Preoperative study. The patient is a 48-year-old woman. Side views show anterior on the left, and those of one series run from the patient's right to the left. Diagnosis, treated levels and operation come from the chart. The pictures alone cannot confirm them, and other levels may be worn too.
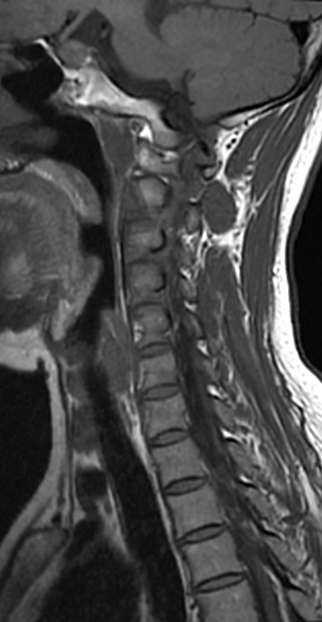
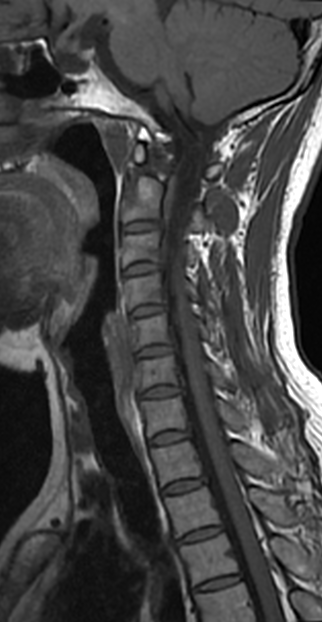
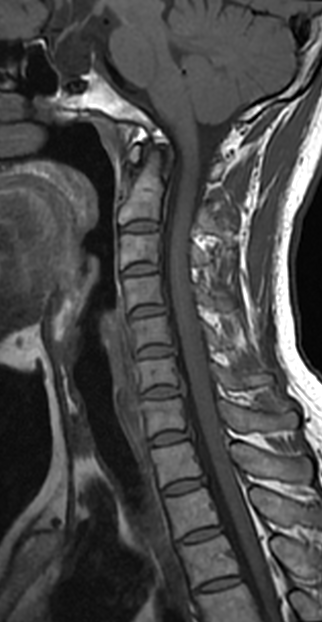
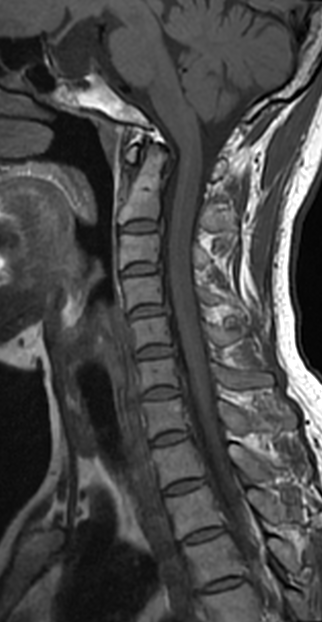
Images 1 to 4: sagittal T1 MRI.
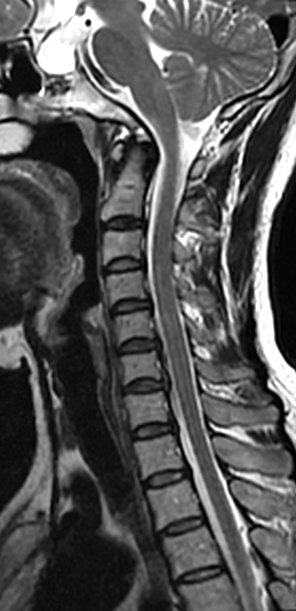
Image 5: sagittal T2 MRI.
The patient has cervical spondylosis. The levels chosen for surgery are C5-6 and C6-7. Surgery was ACDF at C5-6 and C6-7.